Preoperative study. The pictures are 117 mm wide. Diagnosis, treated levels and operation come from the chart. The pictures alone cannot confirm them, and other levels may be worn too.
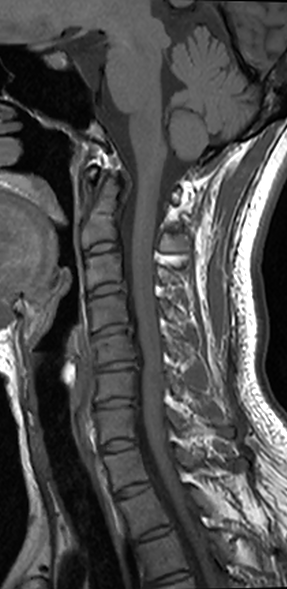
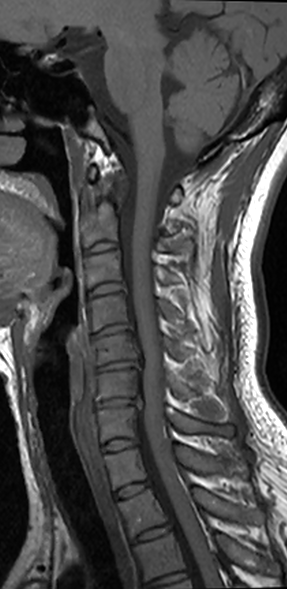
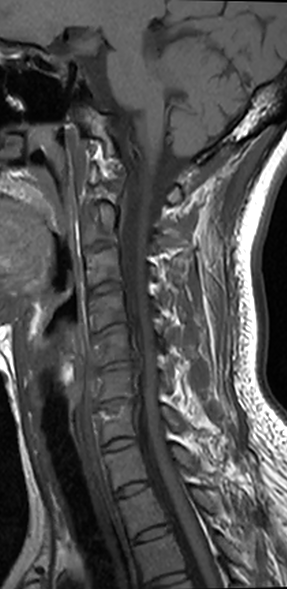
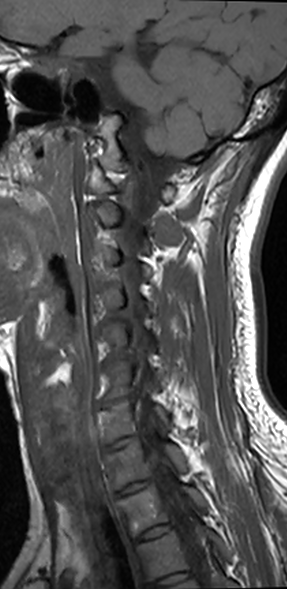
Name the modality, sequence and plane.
T1-weighted MRI in the sagittal plane of the cervical spine.
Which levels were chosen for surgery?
C4-5, C5-6 and C6-7.
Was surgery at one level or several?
Three levels.
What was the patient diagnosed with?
Cervical spondylosis.
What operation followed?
Treatment: anterior cervical discectomy and fusion (ACDF), C4-5, C5-6 and C6-7.